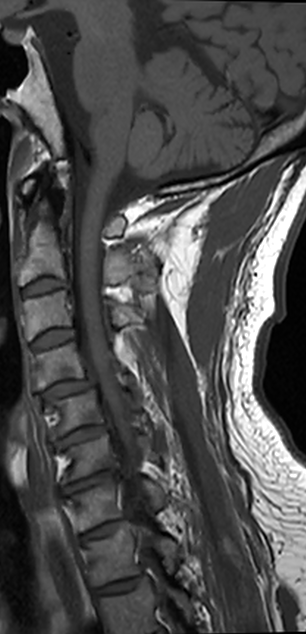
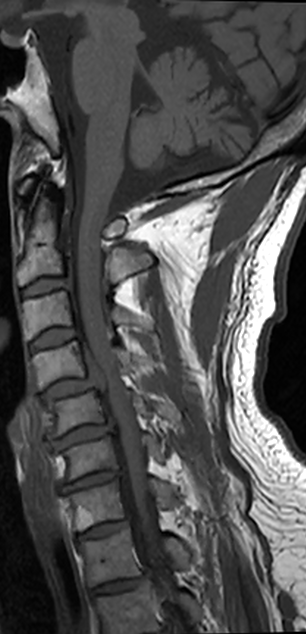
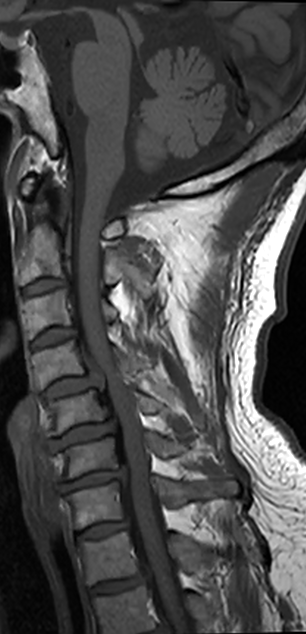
Images 1 to 3: sagittal T1 MRI.
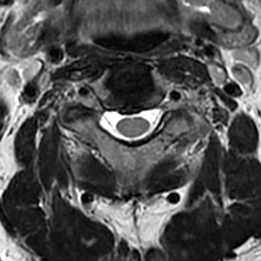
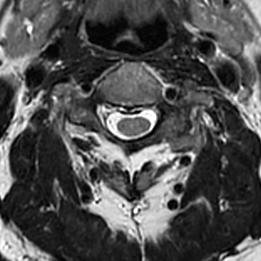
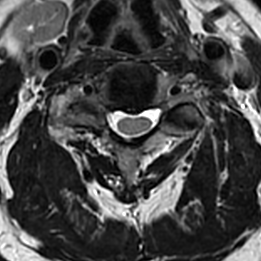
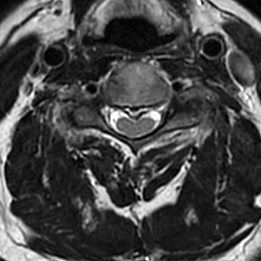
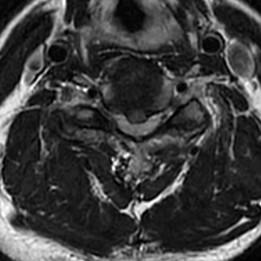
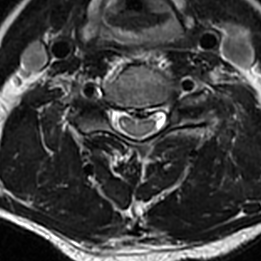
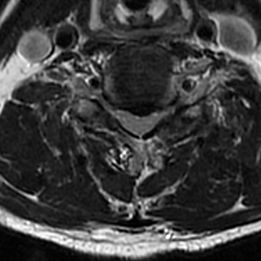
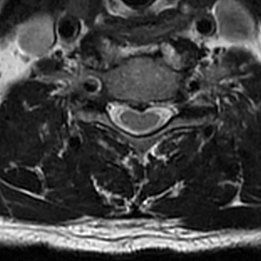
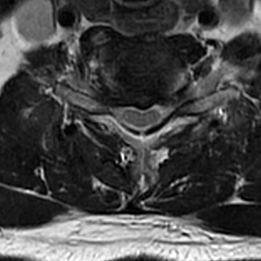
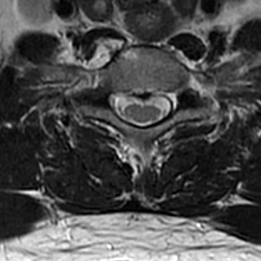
Images 4 to 13: axial T2-weighted MRI.
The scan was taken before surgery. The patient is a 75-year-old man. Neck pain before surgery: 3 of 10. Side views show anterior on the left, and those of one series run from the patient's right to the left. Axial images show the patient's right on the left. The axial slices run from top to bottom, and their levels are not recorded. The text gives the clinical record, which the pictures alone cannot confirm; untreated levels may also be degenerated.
The patient has symptomatic cervical spondylosis. Three disc levels were treated: C4/C5, C5/C6 and C6/C7.